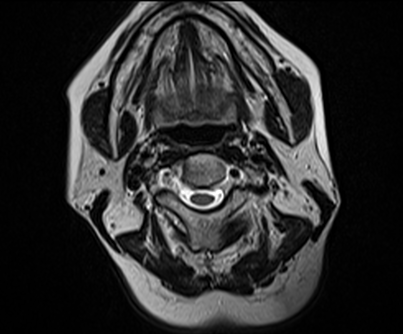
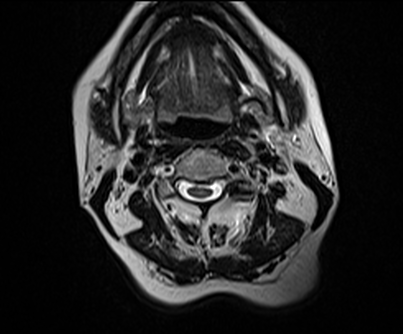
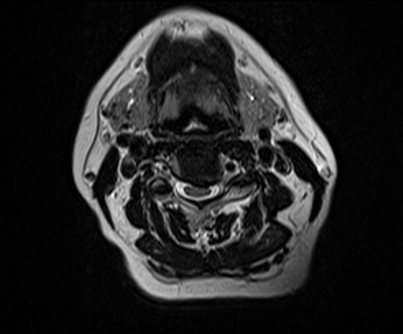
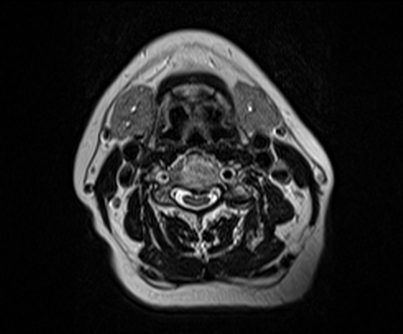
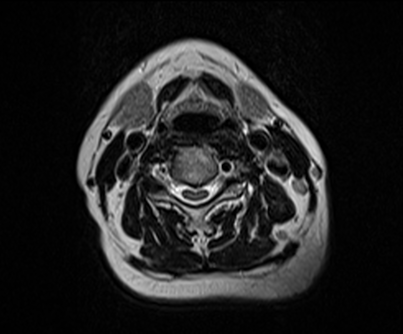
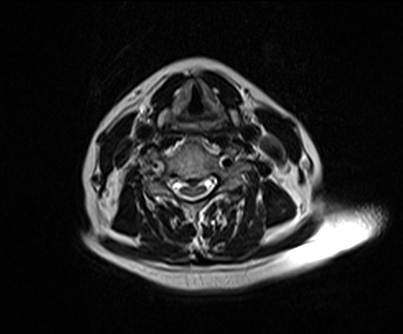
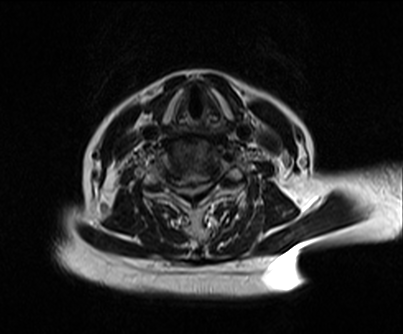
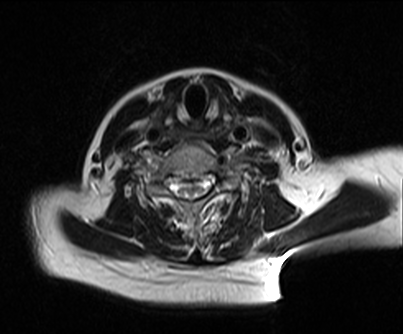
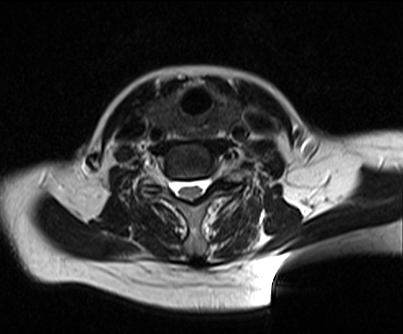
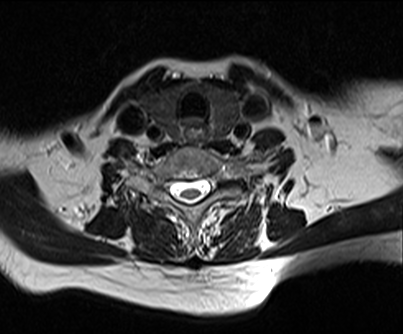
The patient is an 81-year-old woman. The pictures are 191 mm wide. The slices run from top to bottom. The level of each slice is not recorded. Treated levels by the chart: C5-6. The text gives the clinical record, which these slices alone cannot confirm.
- T2-weighted MRI in the axial plane of the cervical spine.
- Diagnosis: spondylosis of the cervical spine.
- Surgery was anterior cervical discectomy and fusion.